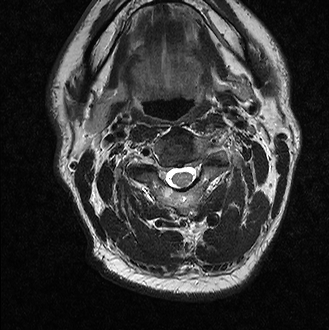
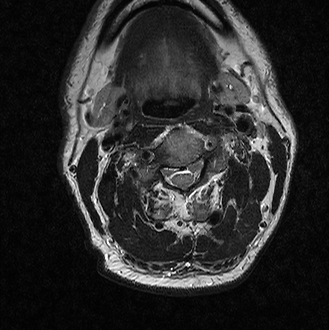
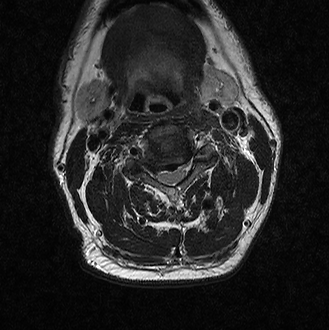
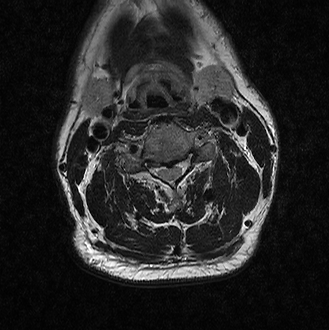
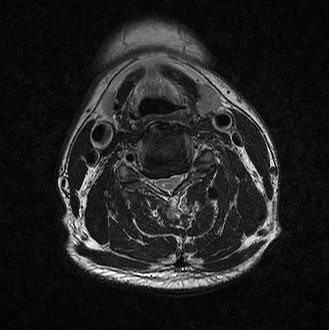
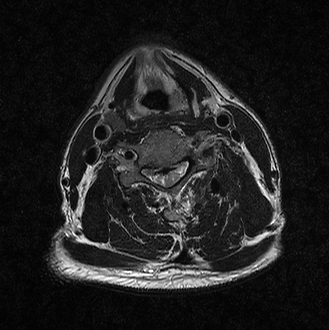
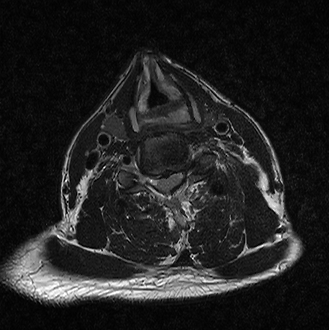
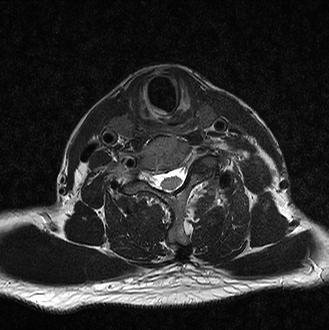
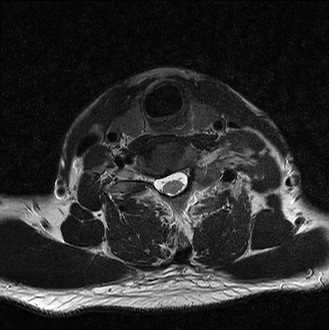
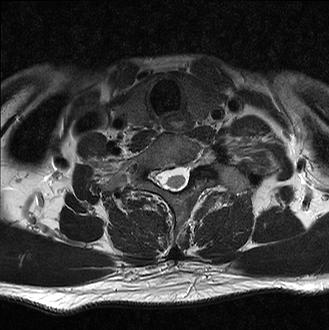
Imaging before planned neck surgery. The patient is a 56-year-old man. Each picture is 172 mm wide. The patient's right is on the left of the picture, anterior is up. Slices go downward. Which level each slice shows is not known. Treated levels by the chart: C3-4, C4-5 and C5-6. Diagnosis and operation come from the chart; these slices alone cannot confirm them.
T2-weighted MRI in the axial plane of the cervical spine. Clinical diagnosis: spondylosis of the cervical spine. Surgery was anterior discectomy and fusion.